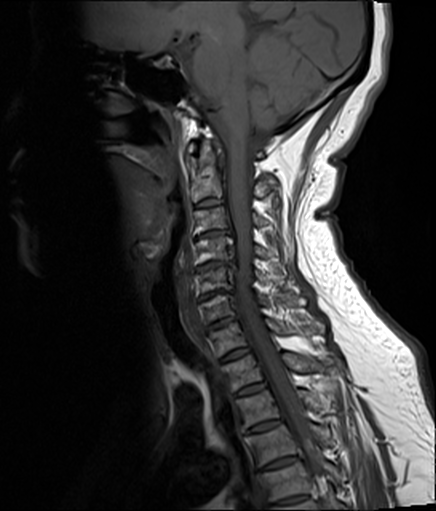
Image 1: T1-weighted MRI in the sagittal plane.
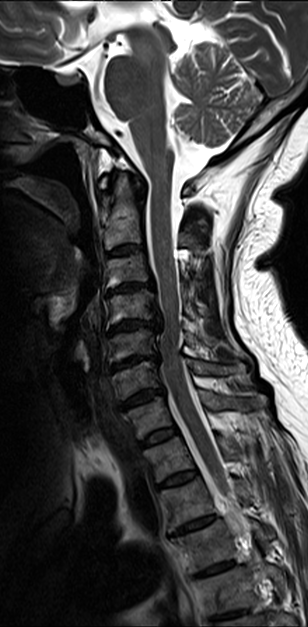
Image 2: sagittal T2 MRI.
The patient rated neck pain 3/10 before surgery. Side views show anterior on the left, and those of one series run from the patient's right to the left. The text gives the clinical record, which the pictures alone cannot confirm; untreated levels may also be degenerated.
Diagnosis: symptomatic cervical spondylosis. The treated levels are C4-5 and C5-6. The patient went on to anterior cervical corpectomy and fusion of C5, which treats C4-5 and C5-6.